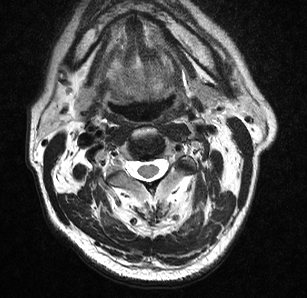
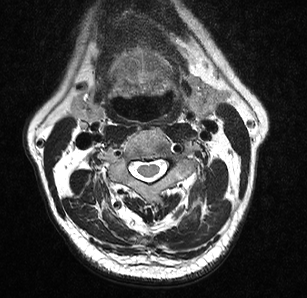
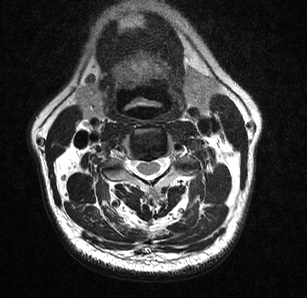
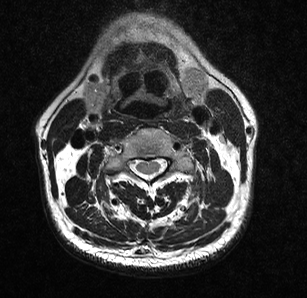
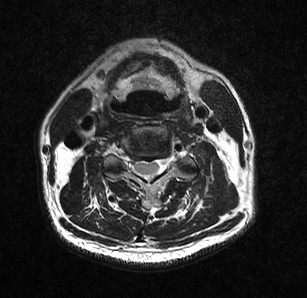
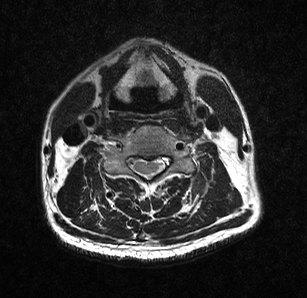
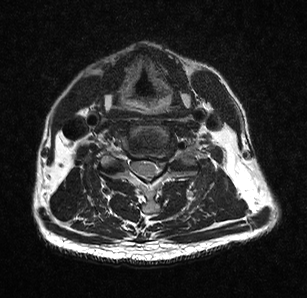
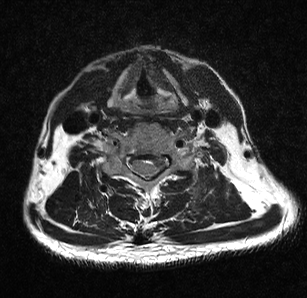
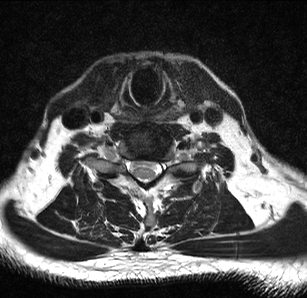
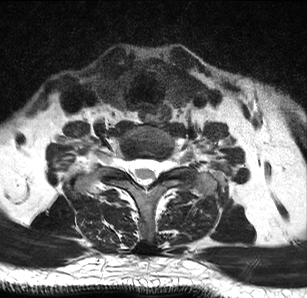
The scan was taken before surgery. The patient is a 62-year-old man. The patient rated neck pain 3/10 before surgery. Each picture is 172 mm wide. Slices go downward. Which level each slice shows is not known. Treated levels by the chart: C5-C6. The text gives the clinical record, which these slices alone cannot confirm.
Study: Axial T2-weighted MRI of the cervical spine.
The patient has cervical spondylosis. Treatment: anterior cervical discectomy and fusion.